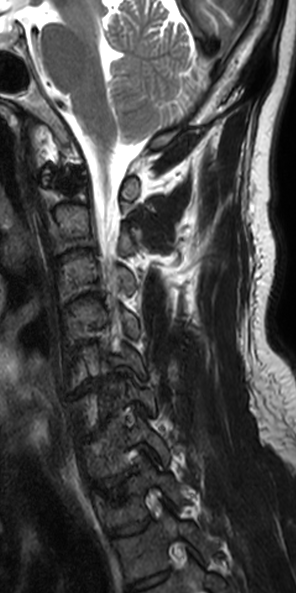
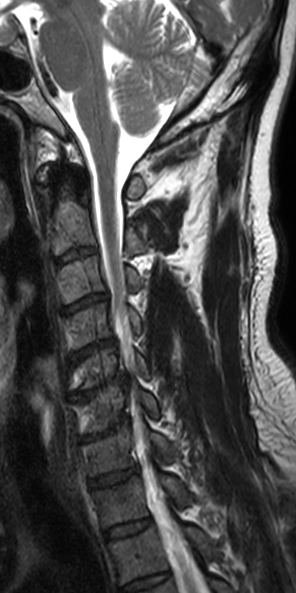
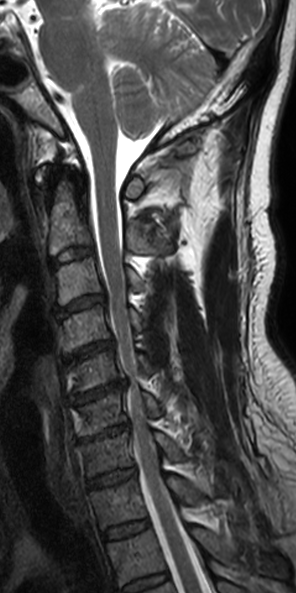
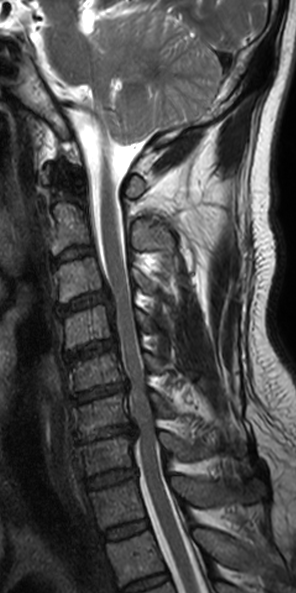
Images 1 to 4: sagittal T2-weighted MRI.
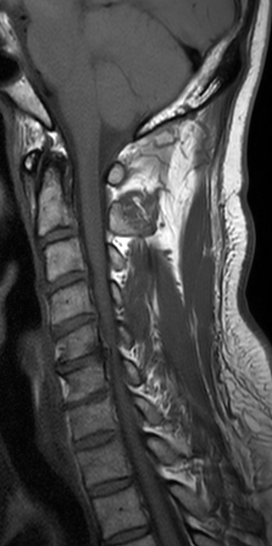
Image 5: sagittal T1 MRI.
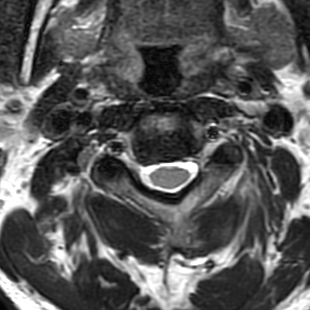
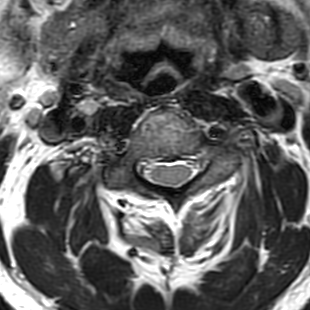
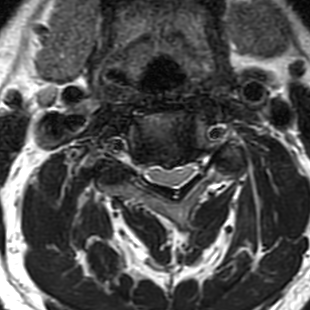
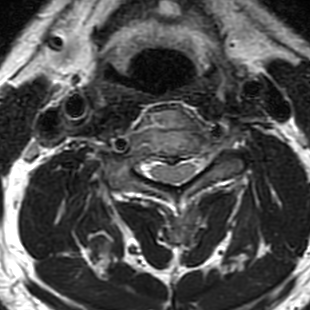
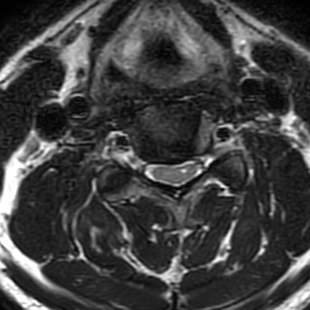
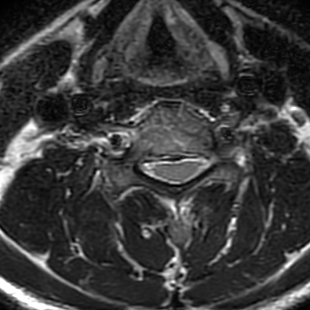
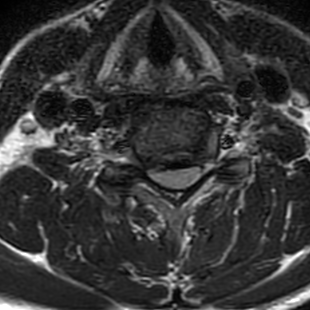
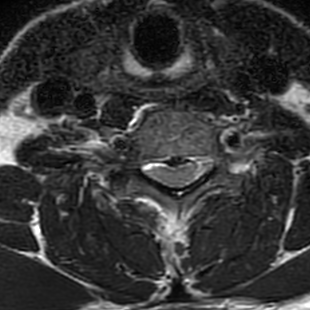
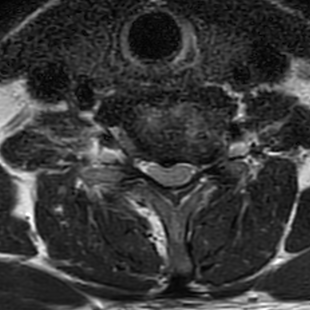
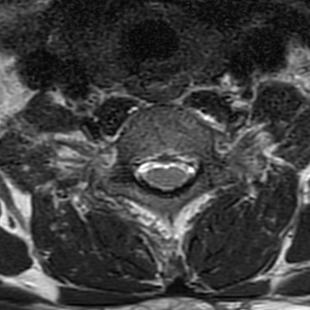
Images 6 to 15: T2-weighted MRI in the axial plane.
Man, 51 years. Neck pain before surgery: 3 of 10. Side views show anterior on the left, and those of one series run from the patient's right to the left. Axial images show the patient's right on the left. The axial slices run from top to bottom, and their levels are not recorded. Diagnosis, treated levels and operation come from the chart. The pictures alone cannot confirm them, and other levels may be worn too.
The clinical diagnosis was symptomatic cervical spondylosis. The treated levels are C3-4, C4-5, C5-6 and C6-7.